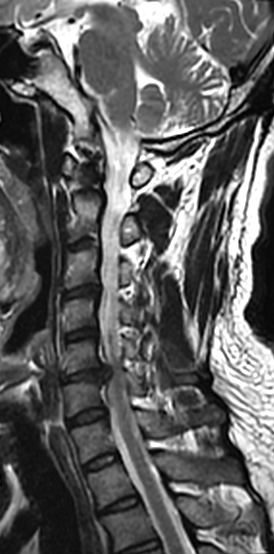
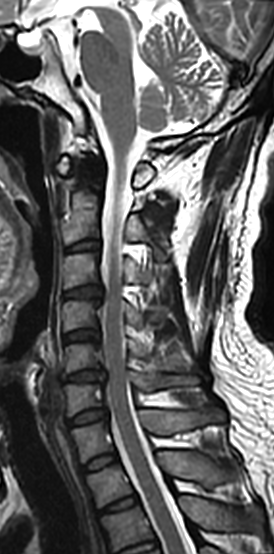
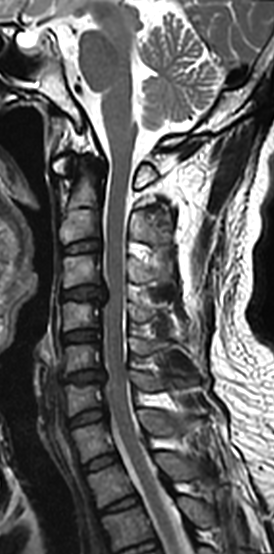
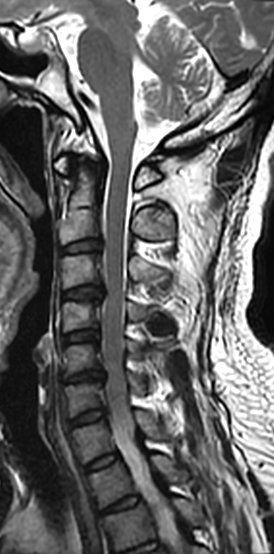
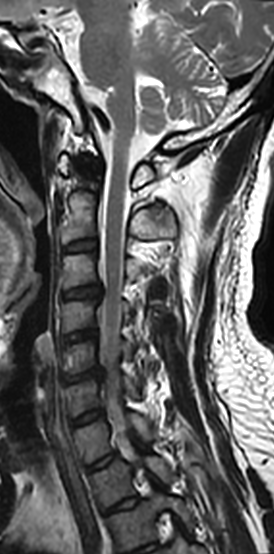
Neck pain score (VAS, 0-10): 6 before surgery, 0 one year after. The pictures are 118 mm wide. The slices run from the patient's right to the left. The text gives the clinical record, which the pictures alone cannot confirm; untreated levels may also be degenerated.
Cervical spine, T2-weighted MRI in the sagittal plane. The clinical diagnosis was cervical spondylosis. Surgery treated C3-C4 and C5-C6.